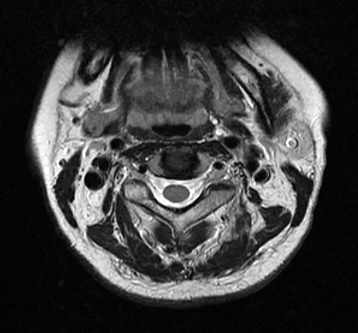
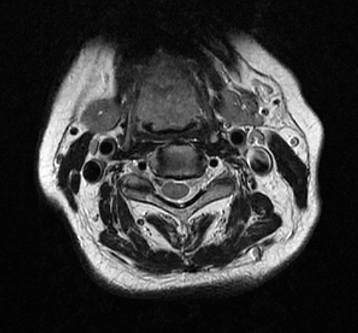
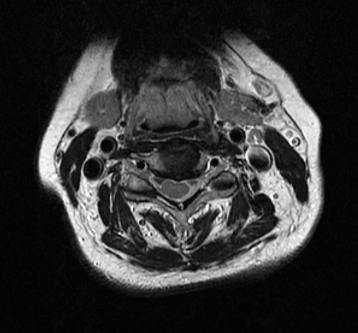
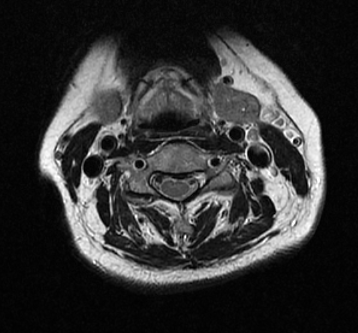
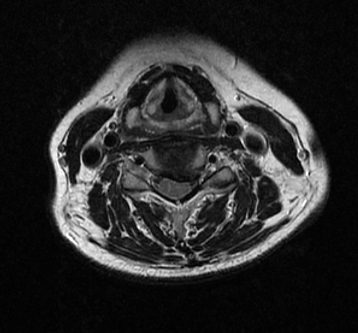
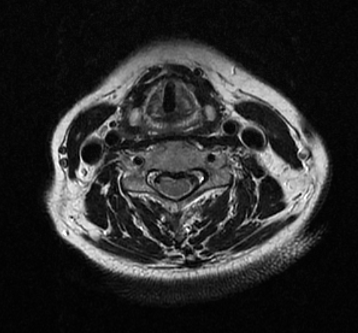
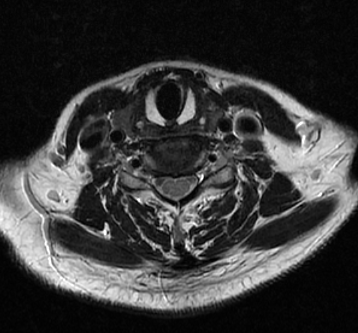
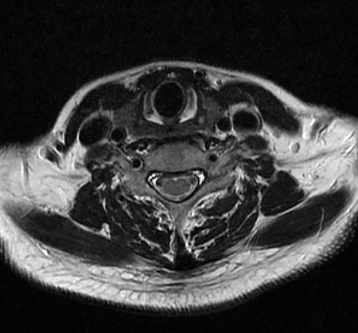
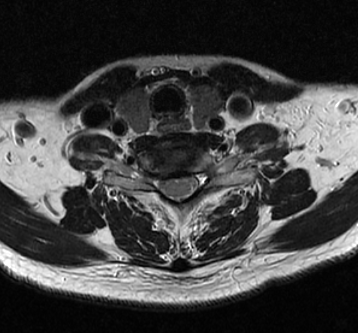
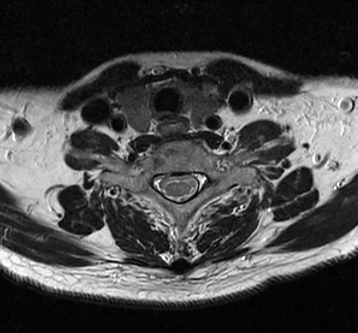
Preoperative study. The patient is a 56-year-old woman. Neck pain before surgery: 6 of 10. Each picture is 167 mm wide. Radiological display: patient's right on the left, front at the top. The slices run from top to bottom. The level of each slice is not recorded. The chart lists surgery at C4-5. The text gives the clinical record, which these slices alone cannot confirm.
{"study": "transverse T2 MRI", "clinical_diagnosis": "symptomatic cervical spondylosis", "operation": "anterior discectomy and fusion"}